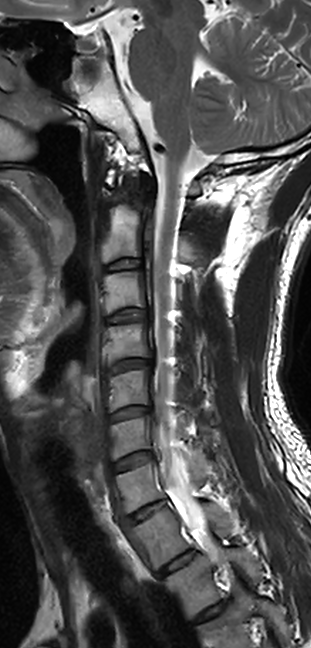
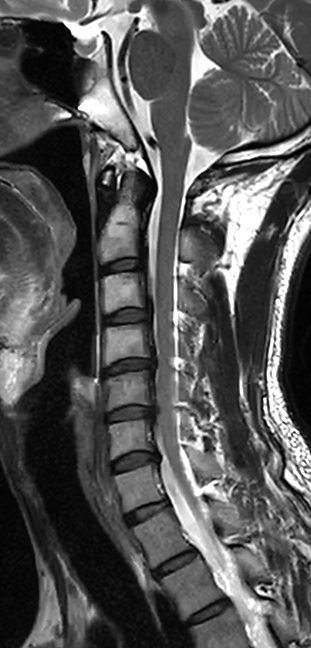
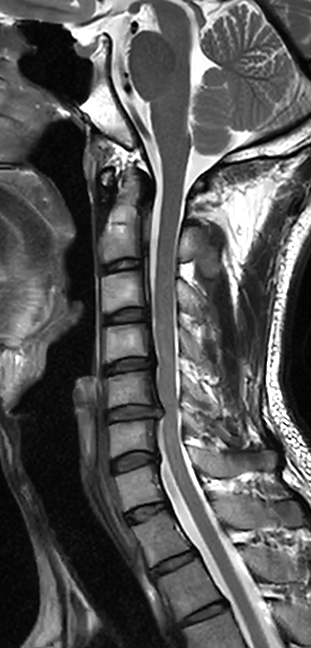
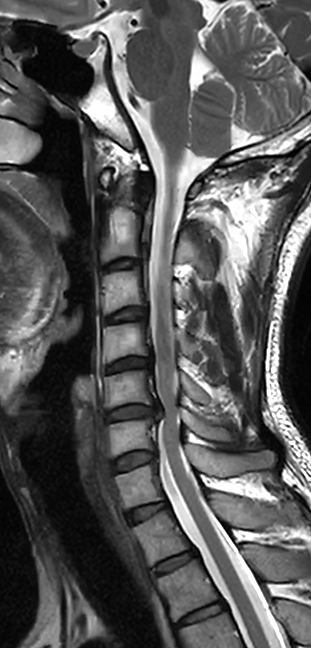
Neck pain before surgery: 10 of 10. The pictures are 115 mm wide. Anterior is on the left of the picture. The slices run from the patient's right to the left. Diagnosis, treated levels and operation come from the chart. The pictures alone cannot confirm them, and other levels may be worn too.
- This is a sagittal T2-weighted MRI of the neck.
- The patient has cervical spondylosis.
- The treated level is C5/C6.
- Surgery was anterior cervical discectomy and fusion at C5/C6.